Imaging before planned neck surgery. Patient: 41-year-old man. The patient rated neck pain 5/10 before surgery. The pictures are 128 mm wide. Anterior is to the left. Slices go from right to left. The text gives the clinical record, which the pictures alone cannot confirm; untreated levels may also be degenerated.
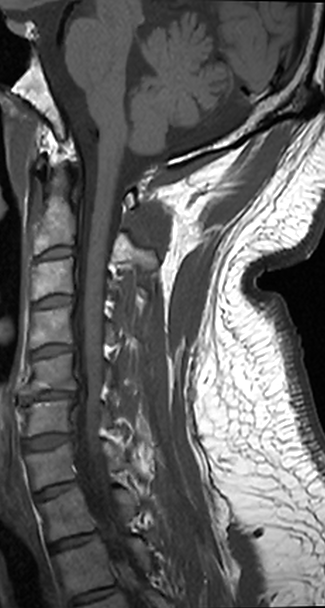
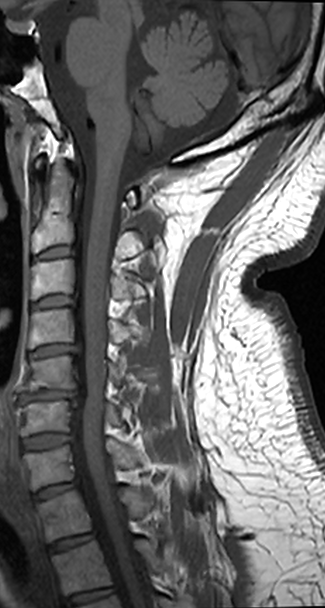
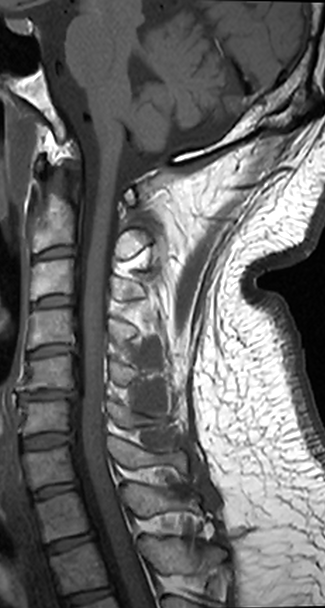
Study: This is a sagittal T1 MRI of the neck.
Clinical diagnosis: spondylosis of the cervical spine. The treated level is C5-6. Treatment: anterior cervical discectomy and fusion (ACDF), C5-6.